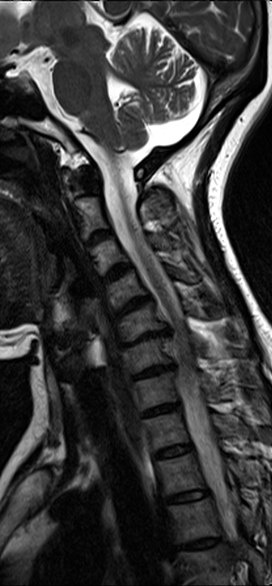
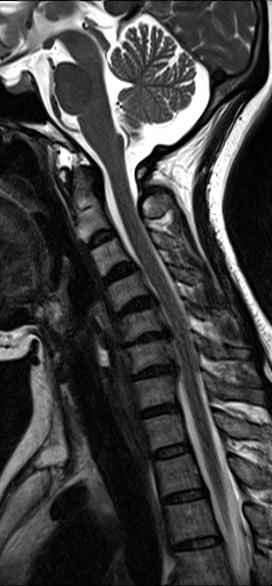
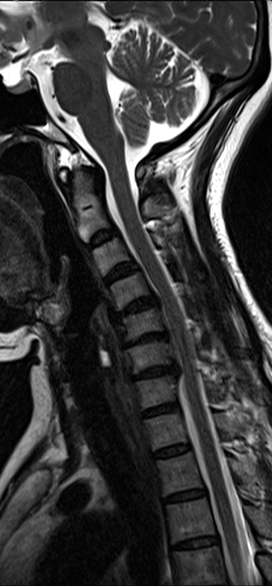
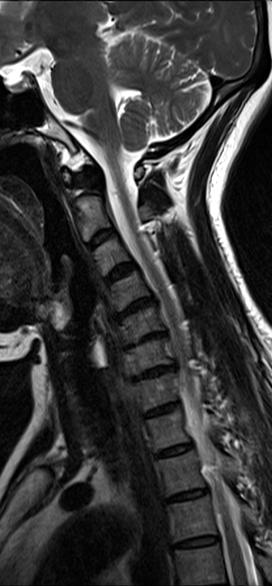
Images 1 to 4: sagittal T2-weighted MRI.
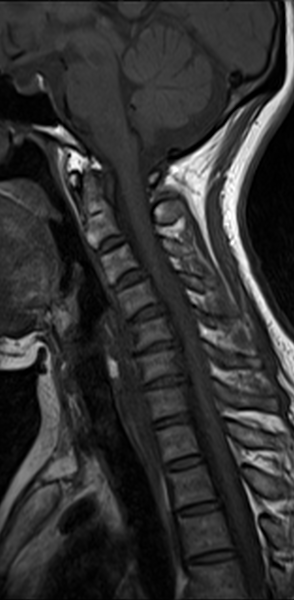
Image 5: sagittal T1 MRI.
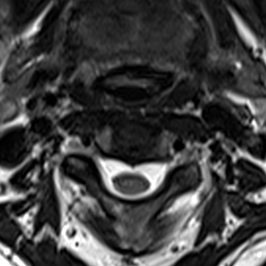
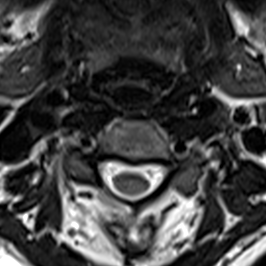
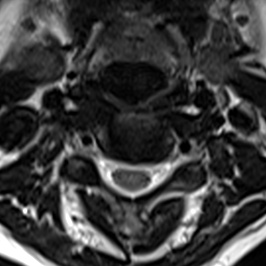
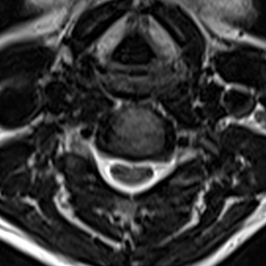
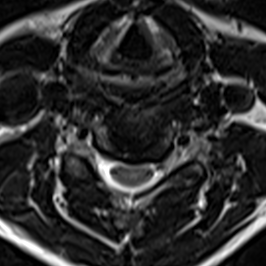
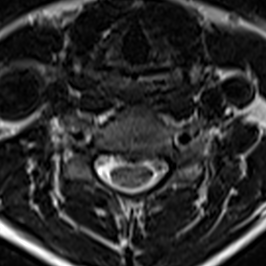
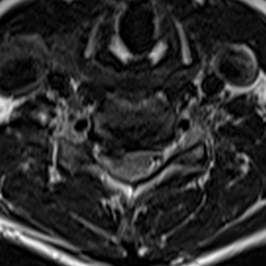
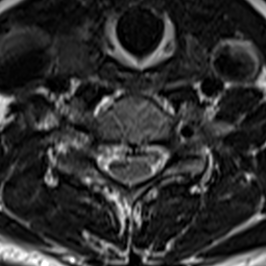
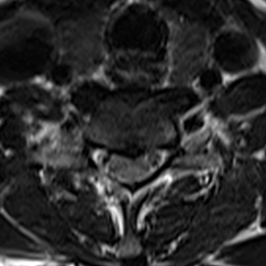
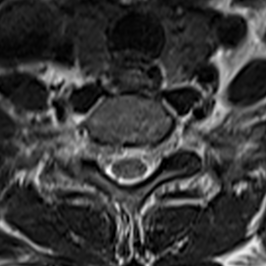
Images 6 to 15: transverse T2 MRI.
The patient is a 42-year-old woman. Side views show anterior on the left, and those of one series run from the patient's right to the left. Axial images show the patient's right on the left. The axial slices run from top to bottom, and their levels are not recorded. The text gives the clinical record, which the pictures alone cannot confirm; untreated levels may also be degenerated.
- Diagnosis: symptomatic cervical spondylosis.
- Surgery treated C5-6.
- The patient went on to anterior cervical discectomy and fusion (ACDF) at C5-6.